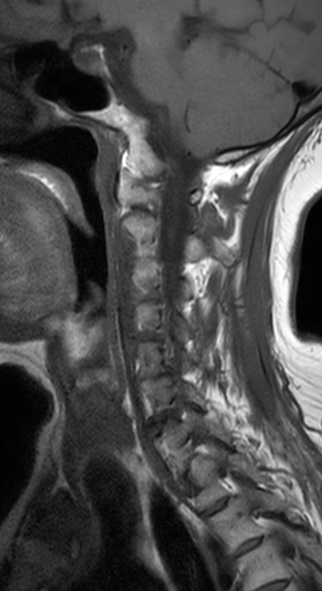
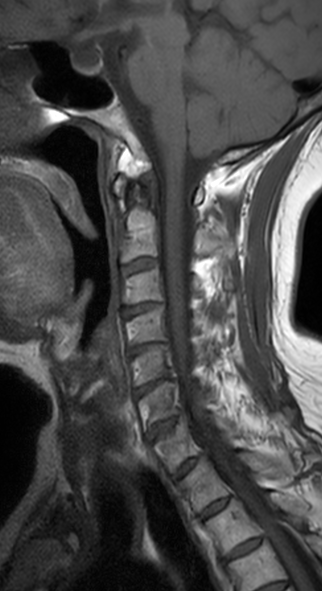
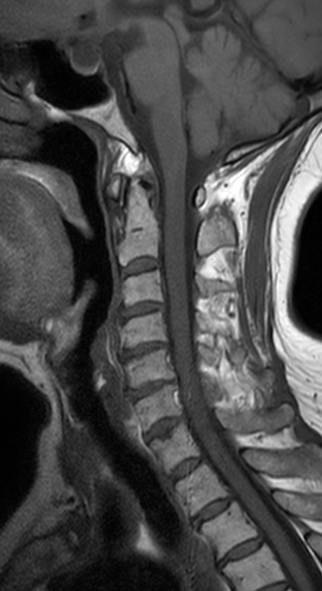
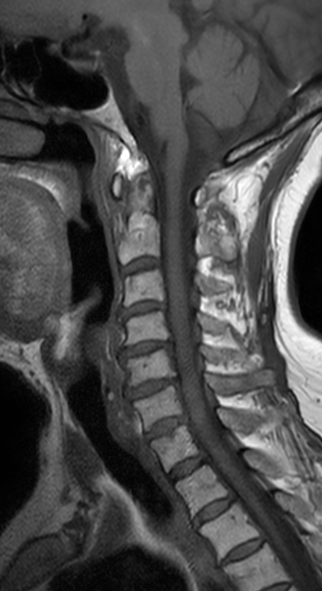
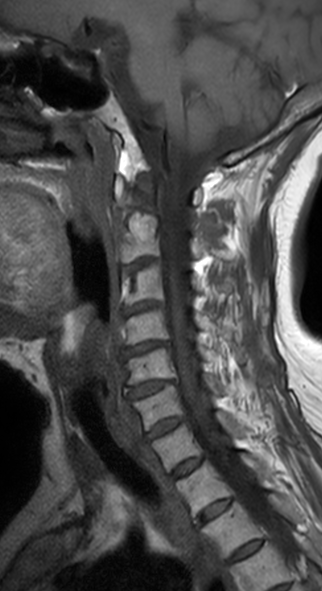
Images 1 to 5: sagittal T1 MRI.
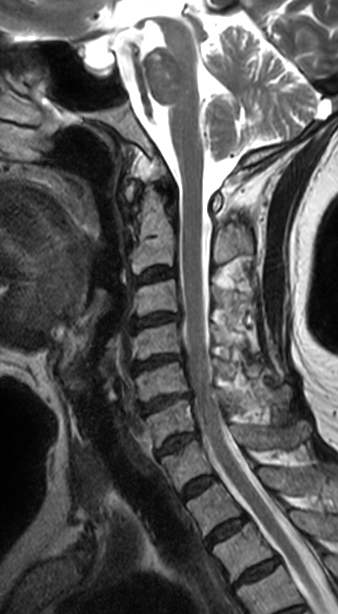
Image 6: T2-weighted MRI in the sagittal plane.
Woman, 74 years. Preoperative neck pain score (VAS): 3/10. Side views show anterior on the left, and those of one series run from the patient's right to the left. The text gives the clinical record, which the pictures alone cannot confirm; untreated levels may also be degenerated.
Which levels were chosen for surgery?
C5-6.
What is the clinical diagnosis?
Cervical spondylosis.
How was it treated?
Surgery was ACDF at C5-6.